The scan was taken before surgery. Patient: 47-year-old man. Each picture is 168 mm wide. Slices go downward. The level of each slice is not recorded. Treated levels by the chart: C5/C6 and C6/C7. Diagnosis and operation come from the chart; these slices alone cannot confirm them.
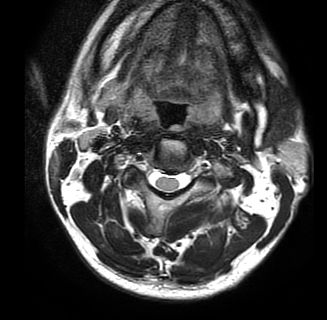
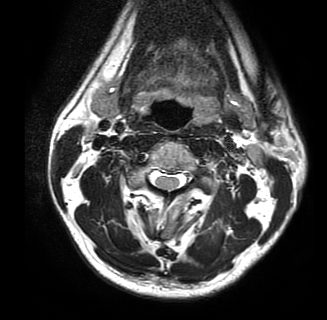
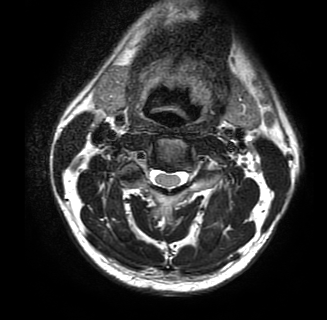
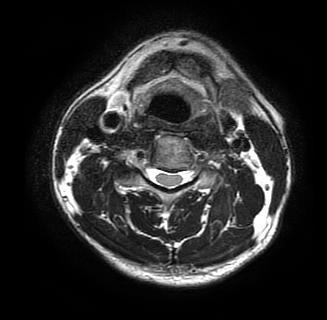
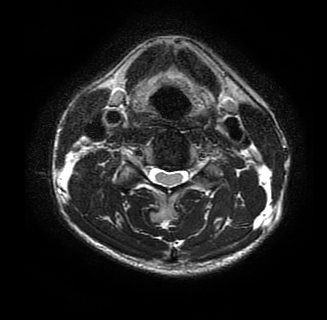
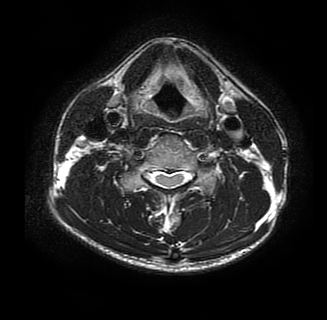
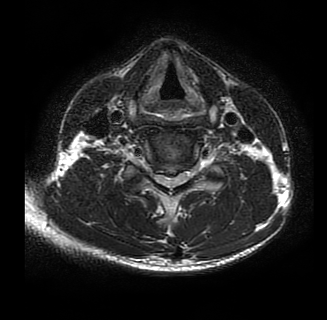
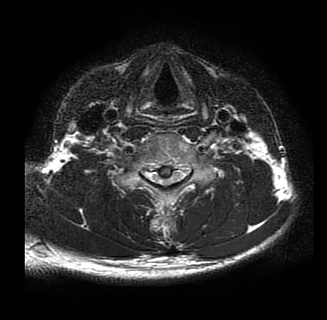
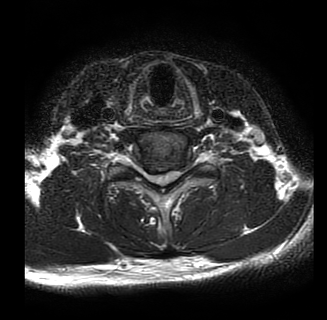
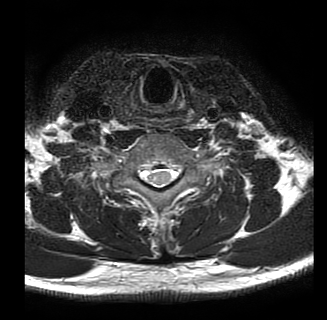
- Cervical spine, axial T2-weighted MRI.
- The clinical diagnosis was spondylosis of the cervical spine.
- Surgery was anterior corpectomy and fusion.